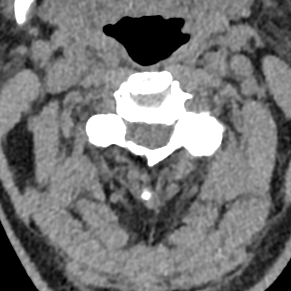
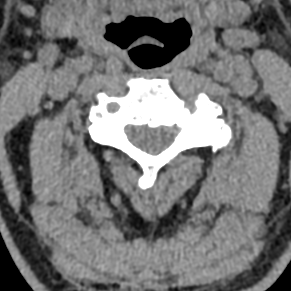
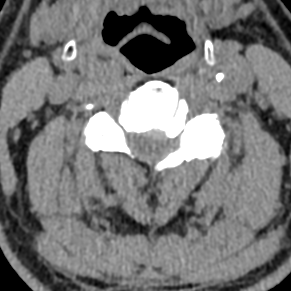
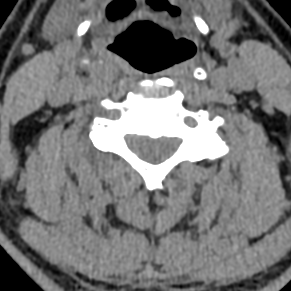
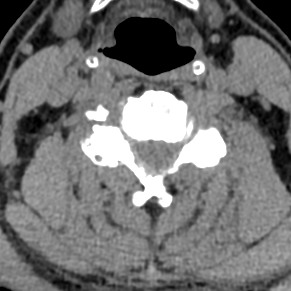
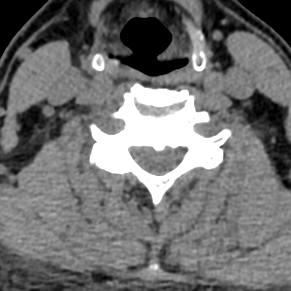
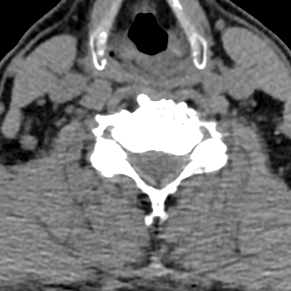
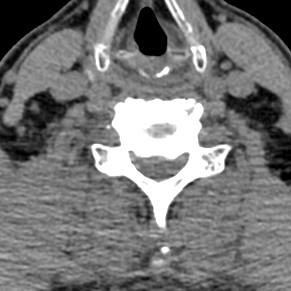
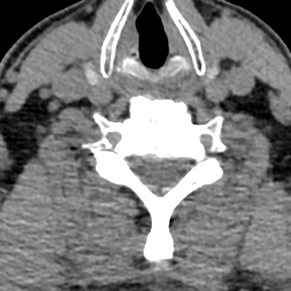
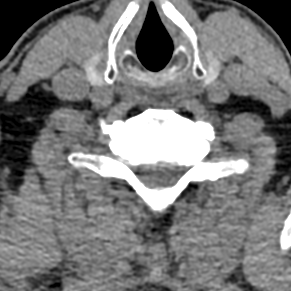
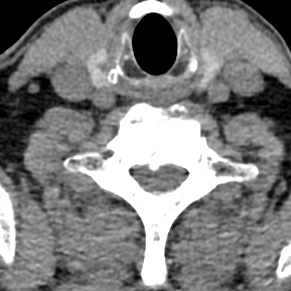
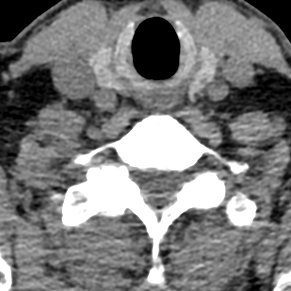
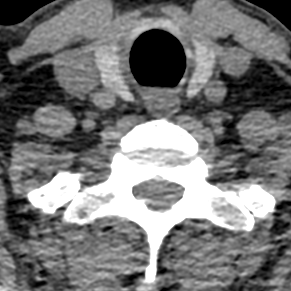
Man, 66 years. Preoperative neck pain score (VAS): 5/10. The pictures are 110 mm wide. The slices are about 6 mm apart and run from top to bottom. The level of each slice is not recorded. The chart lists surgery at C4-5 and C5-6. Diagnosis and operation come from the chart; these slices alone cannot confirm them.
- This is an axial CT in a soft-tissue window of the neck.
- The patient has cervical spondylosis.
- Treatment: hybrid anterior surgery combining discectomy and corpectomy with fusion.